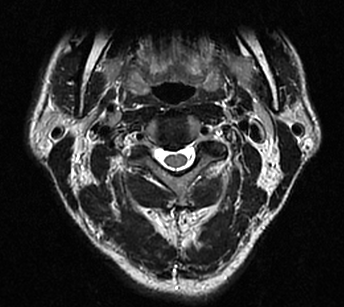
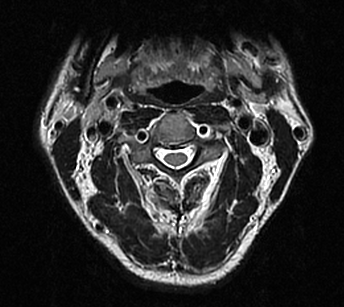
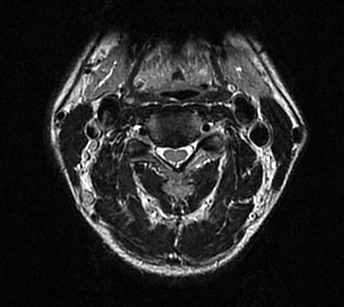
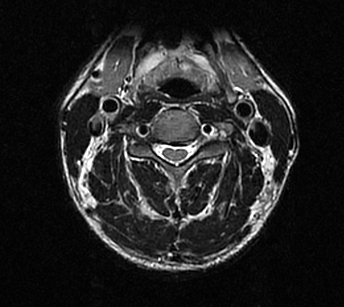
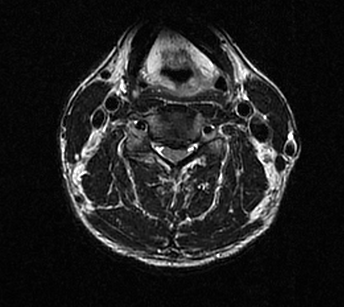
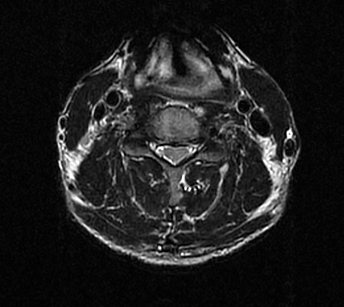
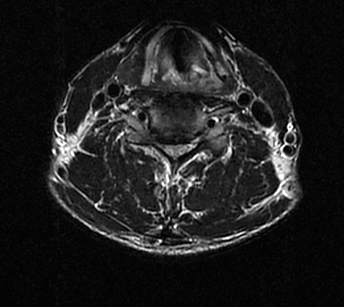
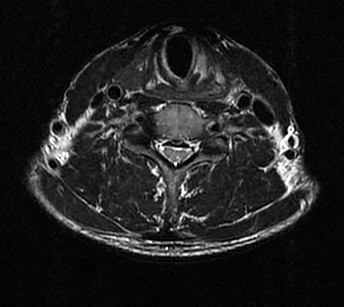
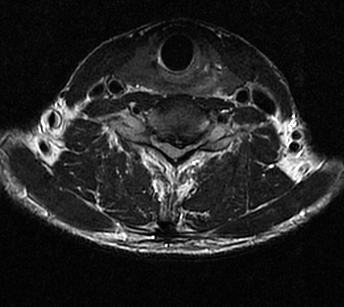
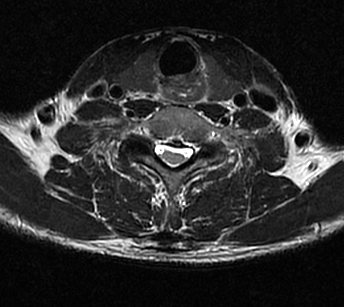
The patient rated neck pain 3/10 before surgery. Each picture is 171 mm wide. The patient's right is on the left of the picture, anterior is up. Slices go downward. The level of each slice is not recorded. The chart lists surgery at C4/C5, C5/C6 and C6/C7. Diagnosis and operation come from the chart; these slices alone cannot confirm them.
Study: Cervical spine, T2-weighted MRI in the axial plane.
Diagnosis: spondylosis of the cervical spine. Treatment: anterior cervical discectomy and fusion (ACDF).